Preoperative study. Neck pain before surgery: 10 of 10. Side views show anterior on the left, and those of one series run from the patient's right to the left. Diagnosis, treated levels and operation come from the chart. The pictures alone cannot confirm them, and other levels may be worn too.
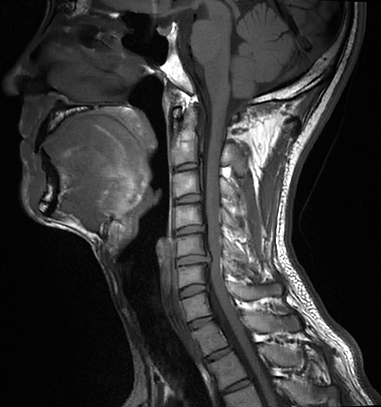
Image 1: sagittal T1-weighted MRI.
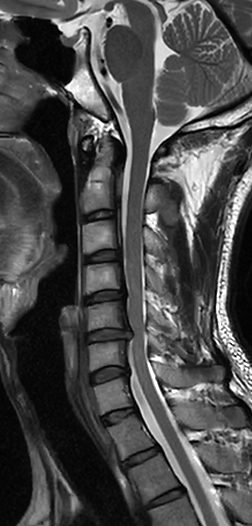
Image 2: sagittal T2-weighted MRI.
{"study": "cervical spine", "clinical_diagnosis": "cervical spondylosis", "levels": ["C5-6"], "operation": "anterior cervical discectomy and fusion (ACDF)"}